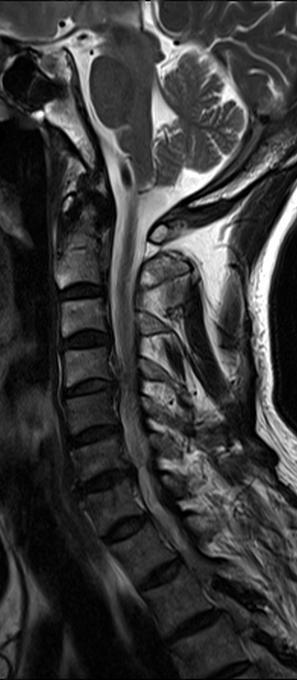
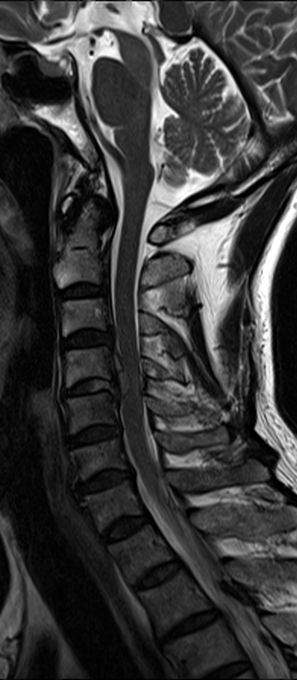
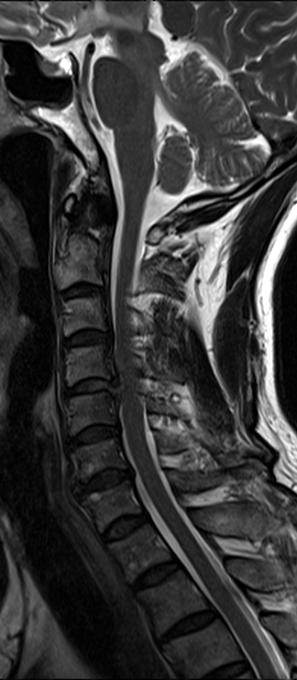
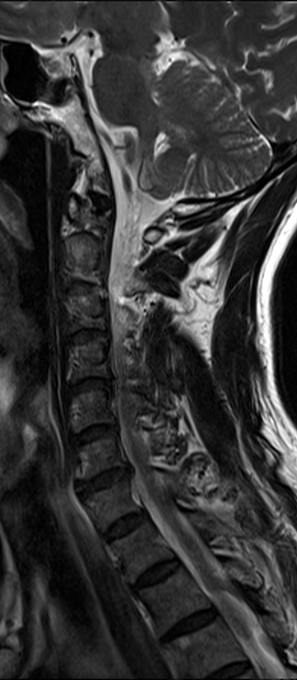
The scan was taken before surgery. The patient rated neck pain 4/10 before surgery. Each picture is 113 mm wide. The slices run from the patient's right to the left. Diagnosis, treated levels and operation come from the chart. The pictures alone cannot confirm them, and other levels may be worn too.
- T2-weighted MRI in the sagittal plane of the cervical spine.
- Diagnosis: symptomatic cervical spondylosis.
- The levels chosen for surgery are C3-4 and C4-5.
- Surgery was anterior cervical discectomy and fusion (ACDF) at C3-4 and C4-5.